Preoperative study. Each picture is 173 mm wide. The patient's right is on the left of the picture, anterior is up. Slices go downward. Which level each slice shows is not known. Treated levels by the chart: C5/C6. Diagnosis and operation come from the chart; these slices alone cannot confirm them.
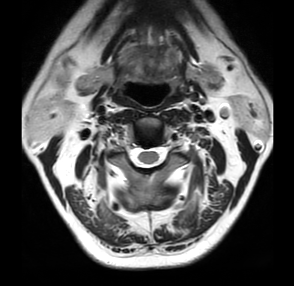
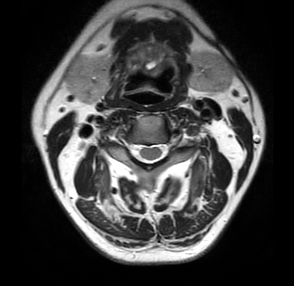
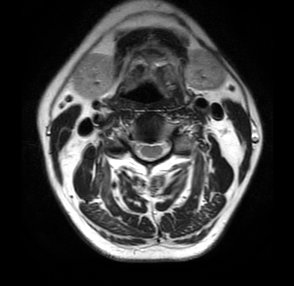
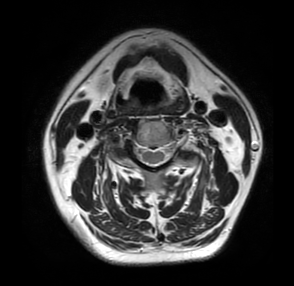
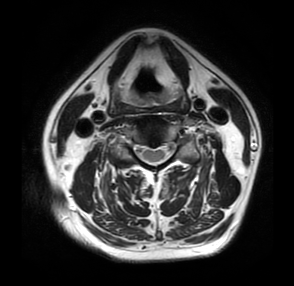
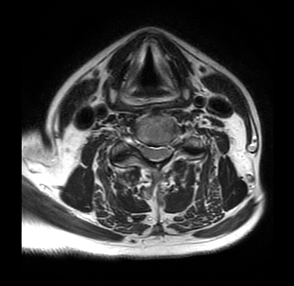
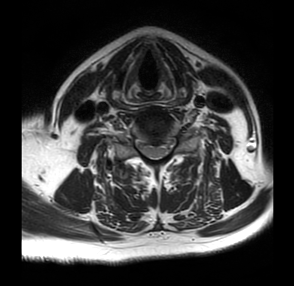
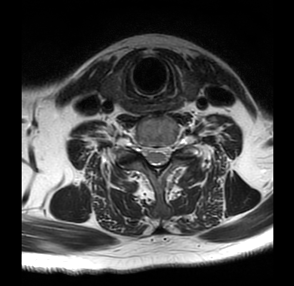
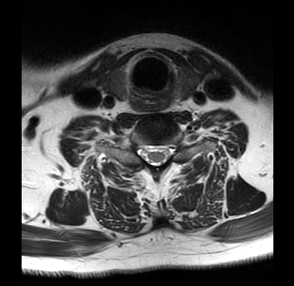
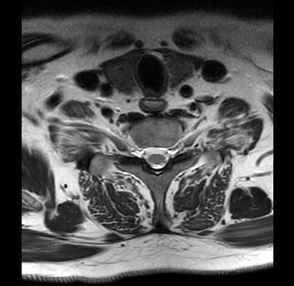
{"study": "axial T2-weighted MRI", "clinical_diagnosis": "spondylosis of the cervical spine", "operation": "anterior cervical discectomy and fusion (ACDF)"}